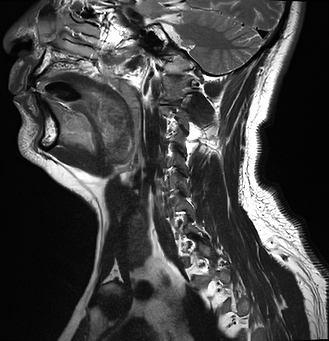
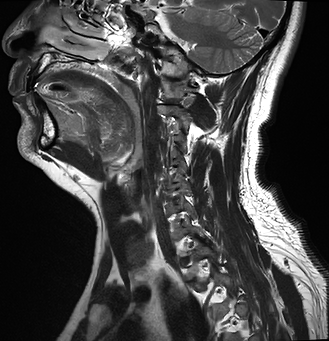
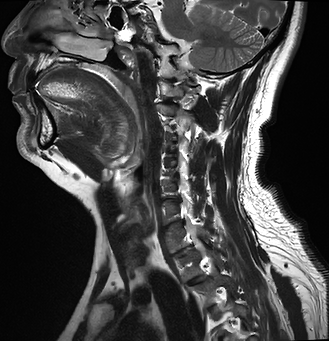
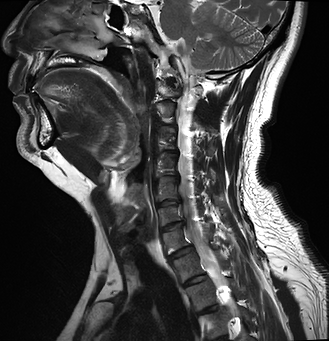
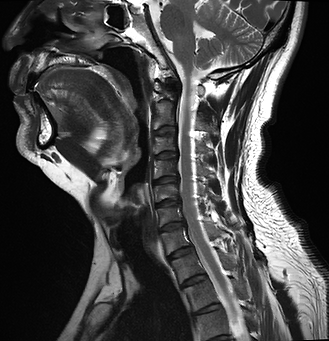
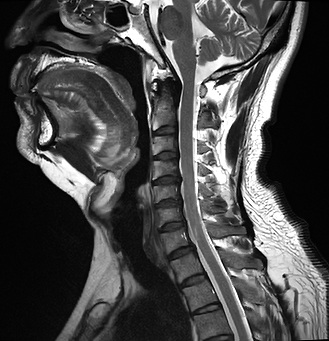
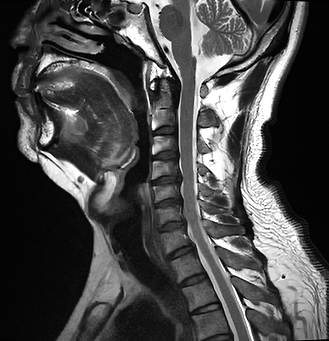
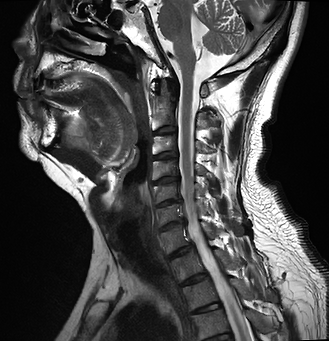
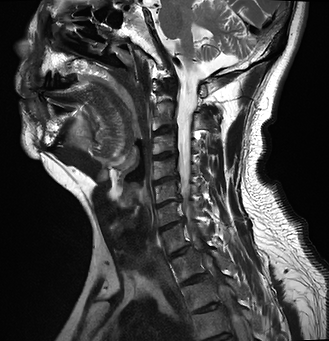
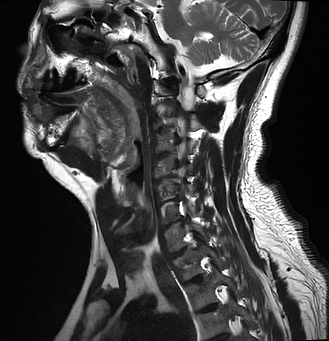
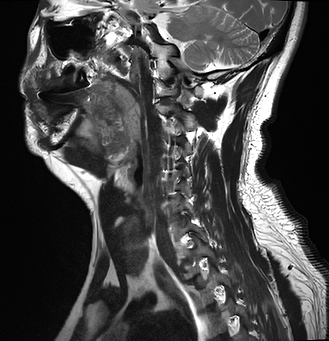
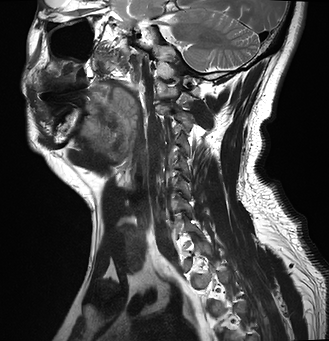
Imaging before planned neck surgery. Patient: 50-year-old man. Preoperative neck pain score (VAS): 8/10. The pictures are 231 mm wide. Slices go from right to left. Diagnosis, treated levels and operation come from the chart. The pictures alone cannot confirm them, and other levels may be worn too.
- Sagittal T2 MRI of the cervical spine.
- Diagnosis: symptomatic cervical spondylosis.
- The treated levels are C5-6 and C6-7.